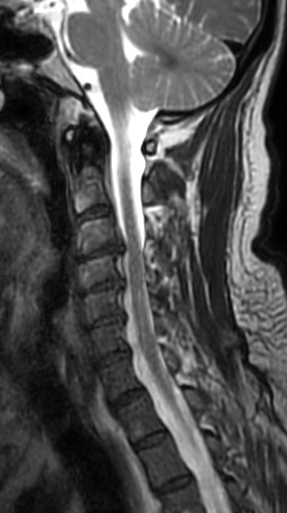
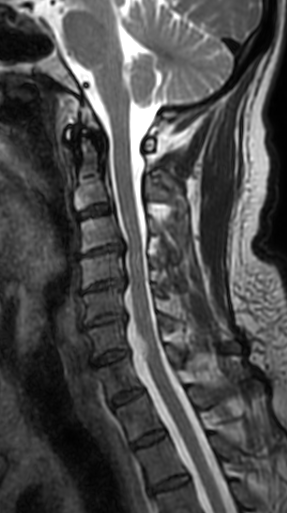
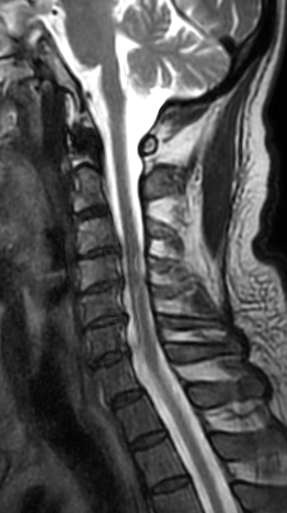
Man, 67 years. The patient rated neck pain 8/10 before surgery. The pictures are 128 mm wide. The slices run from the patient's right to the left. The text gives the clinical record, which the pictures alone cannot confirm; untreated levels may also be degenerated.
Study: This is a T2-weighted MRI in the sagittal plane of the neck.
The patient has symptomatic cervical spondylosis. The levels chosen for surgery are C4/C5 and C5/C6. Treatment: anterior cervical discectomy and fusion, C4/C5 and C5/C6.